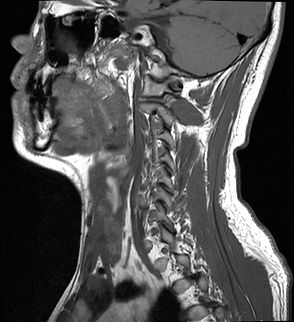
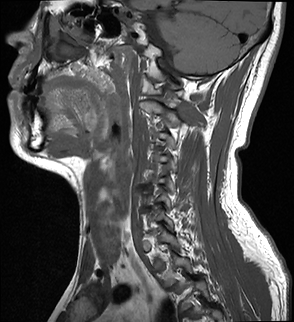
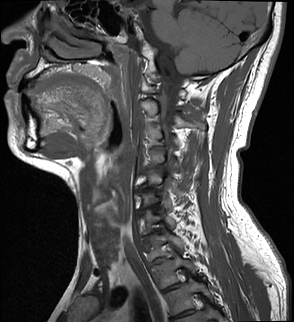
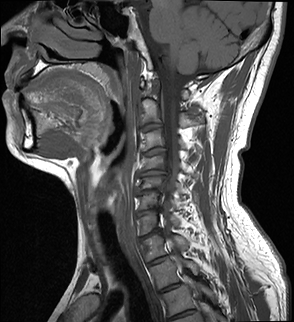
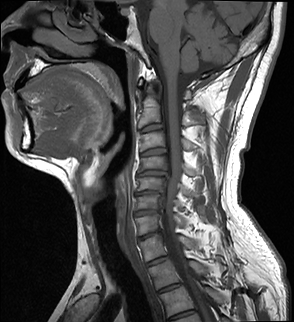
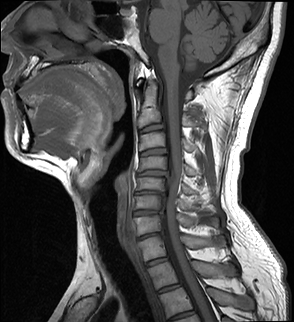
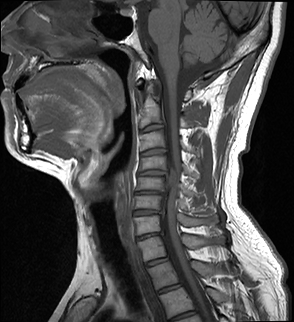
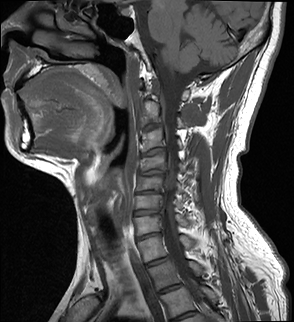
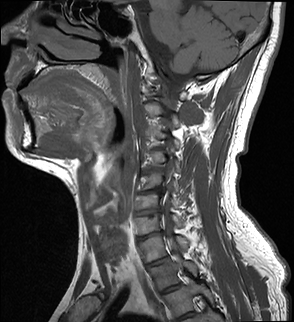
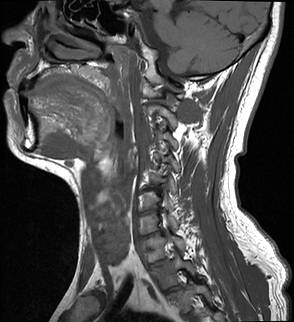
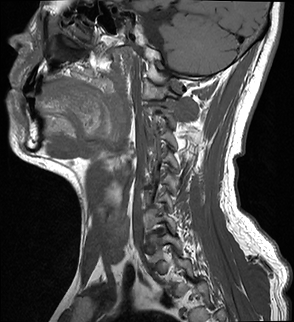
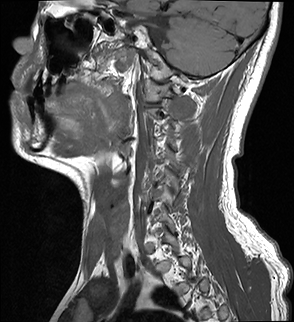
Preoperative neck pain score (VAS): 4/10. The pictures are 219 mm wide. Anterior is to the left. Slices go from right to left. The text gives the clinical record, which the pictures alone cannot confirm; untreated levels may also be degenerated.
- Cervical spine, T1-weighted MRI in the sagittal plane.
- Diagnosis: mixed cervical spondylotic myelopathy and radiculopathy.
- The levels chosen for surgery are C4-C5 and C5-C6.
- The patient went on to anterior cervical corpectomy and fusion of C5, which treats C4-C5 and C5-C6.